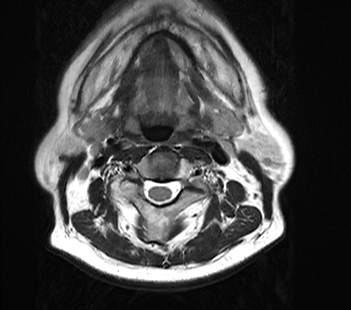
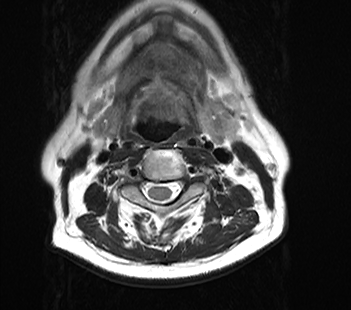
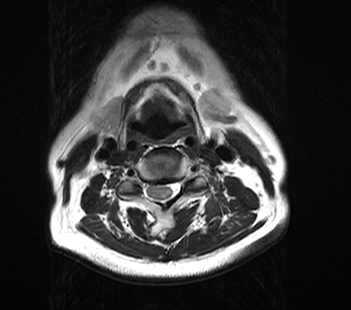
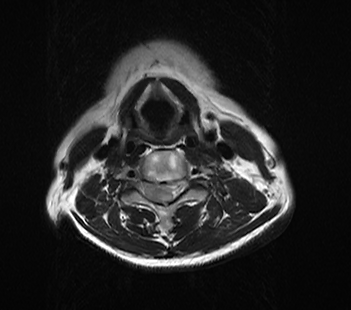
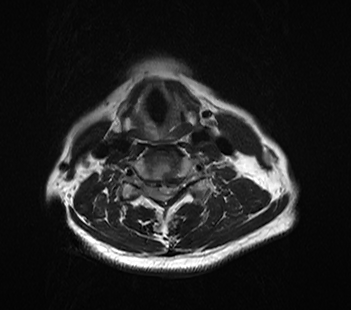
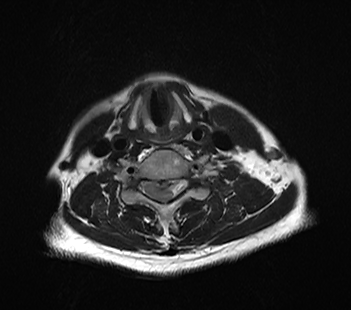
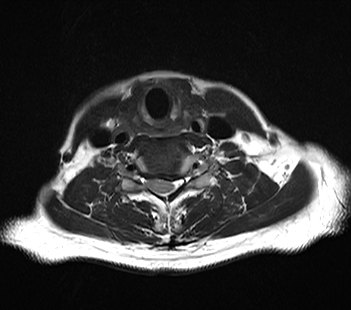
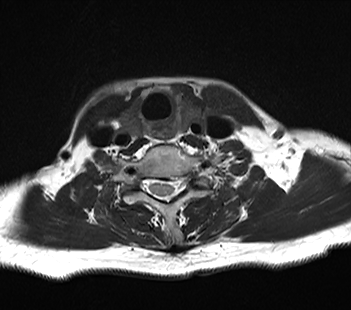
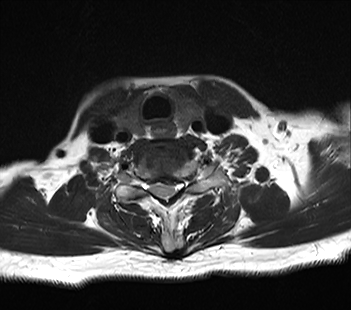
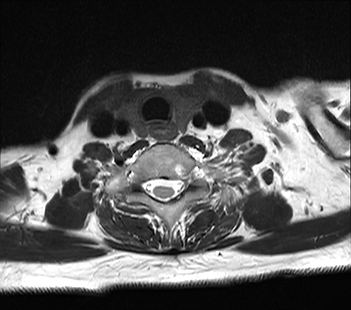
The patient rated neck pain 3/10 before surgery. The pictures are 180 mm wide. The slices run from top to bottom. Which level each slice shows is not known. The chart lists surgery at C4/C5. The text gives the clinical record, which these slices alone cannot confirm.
- Cervical spine, T2-weighted MRI in the axial plane.
- The patient has cervical spondylosis.
- The patient went on to anterior cervical discectomy and fusion.